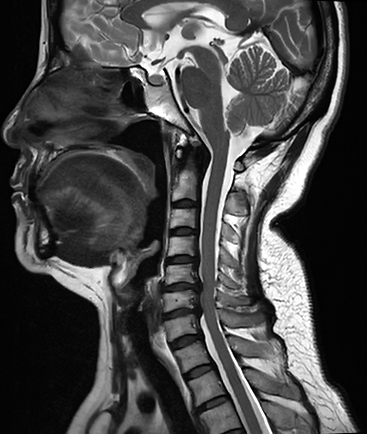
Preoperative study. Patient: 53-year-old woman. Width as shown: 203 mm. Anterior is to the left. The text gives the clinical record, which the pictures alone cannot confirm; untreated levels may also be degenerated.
This is a sagittal T2 MRI of the neck. Clinical diagnosis: symptomatic cervical spondylosis. Two disc levels were treated: C5-C6 and C6-C7. Treatment: anterior discectomy and fusion, C5-C6 and C6-C7.